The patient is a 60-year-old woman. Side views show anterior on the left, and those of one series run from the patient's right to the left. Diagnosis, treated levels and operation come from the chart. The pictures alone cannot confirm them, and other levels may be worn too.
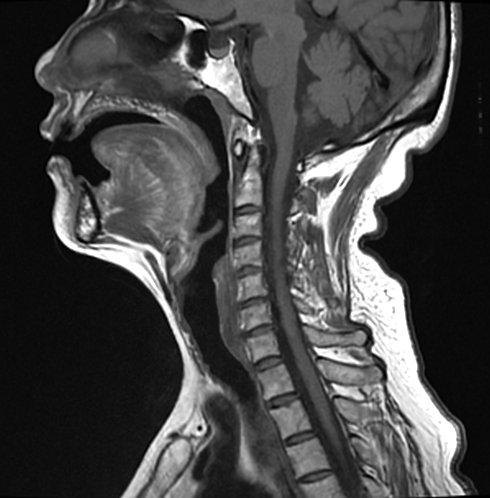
Image 1: sagittal T1-weighted MRI.
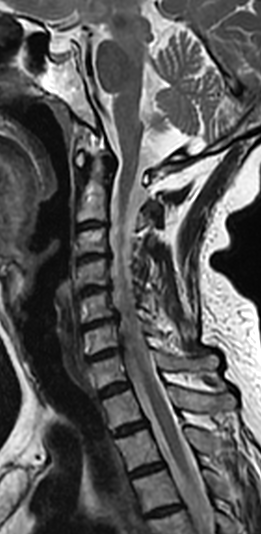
Image 2: sagittal T2 MRI.
{"study": "cervical spine", "clinical_diagnosis": "spondylosis of the cervical spine", "levels": ["C5-6", "C6-7"], "operation": "anterior cervical discectomy and fusion"}